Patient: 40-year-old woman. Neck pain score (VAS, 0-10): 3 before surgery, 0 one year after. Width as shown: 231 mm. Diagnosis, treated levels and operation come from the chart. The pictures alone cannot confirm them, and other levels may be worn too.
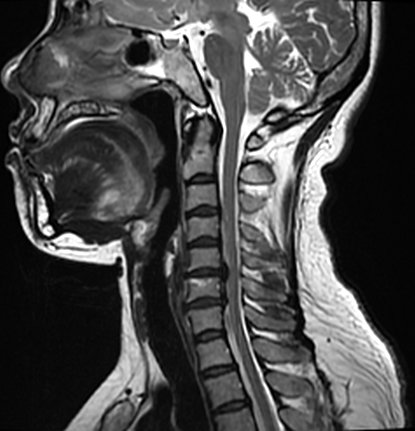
{"study": "sagittal T2 MRI", "clinical_diagnosis": "cervical spondylosis", "levels": ["C5-6", "C6-7"], "operation": "anterior cervical discectomy and fusion"}